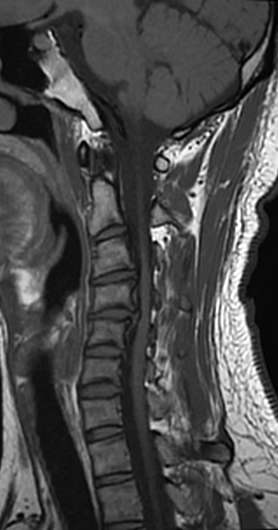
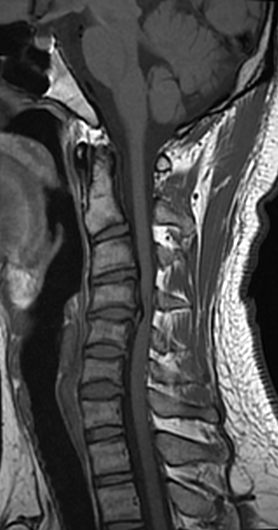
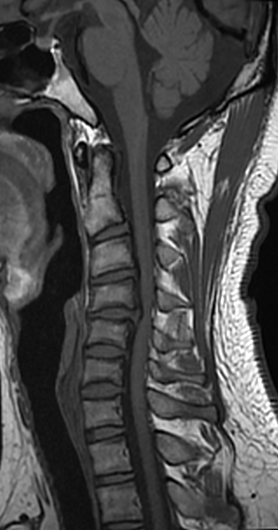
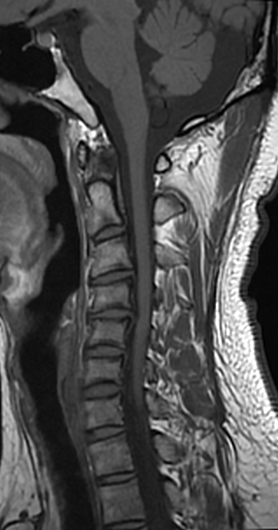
Images 1 to 4: sagittal T1 MRI.
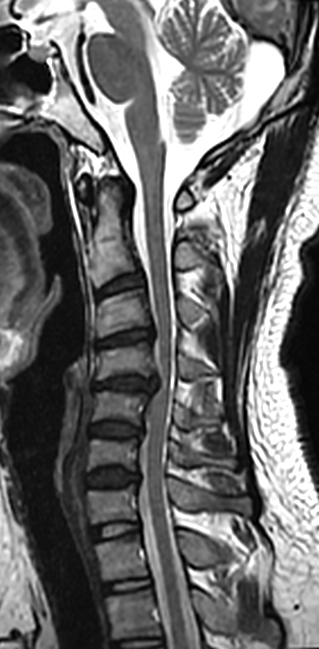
Image 5: T2-weighted MRI in the sagittal plane.
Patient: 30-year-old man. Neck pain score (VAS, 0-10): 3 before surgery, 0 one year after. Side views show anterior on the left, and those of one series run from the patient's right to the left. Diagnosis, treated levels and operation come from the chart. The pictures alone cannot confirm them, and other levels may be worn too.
The clinical diagnosis was symptomatic cervical spondylosis. The levels chosen for surgery are C3/C4 and C4/C5. Treatment: anterior cervical discectomy and fusion (ACDF), C3/C4 and C4/C5.